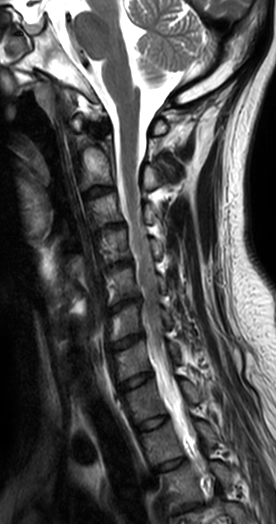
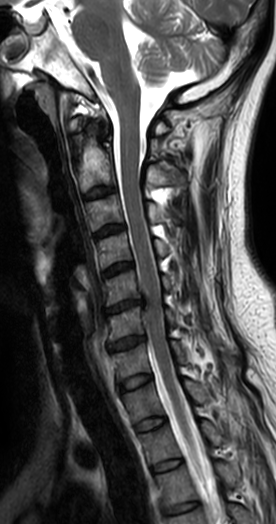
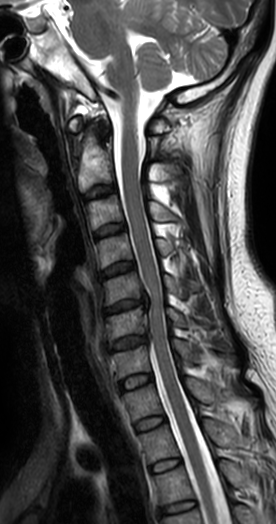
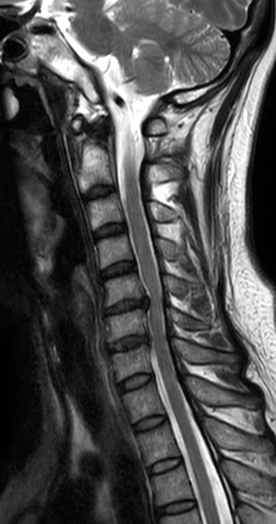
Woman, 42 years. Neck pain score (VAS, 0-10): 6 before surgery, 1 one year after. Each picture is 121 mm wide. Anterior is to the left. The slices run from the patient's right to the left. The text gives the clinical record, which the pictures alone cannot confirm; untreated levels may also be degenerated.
Study: Sagittal T2 MRI of the cervical spine.
Diagnosis: cervical spondylosis with both myelopathy and radiculopathy. Surgery treated C5-C6 and C6-C7. The patient went on to anterior cervical discectomy and fusion at C5-C6 and C6-C7.